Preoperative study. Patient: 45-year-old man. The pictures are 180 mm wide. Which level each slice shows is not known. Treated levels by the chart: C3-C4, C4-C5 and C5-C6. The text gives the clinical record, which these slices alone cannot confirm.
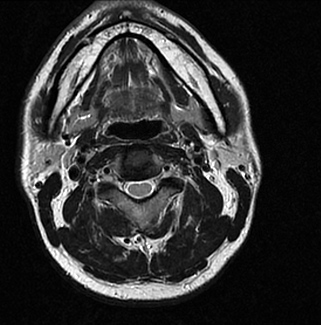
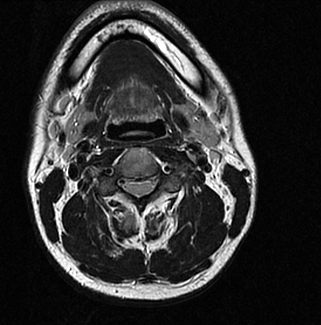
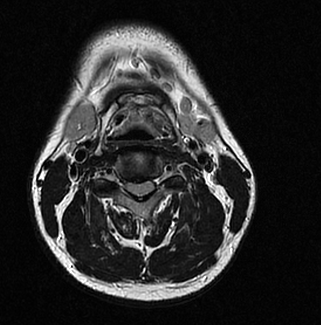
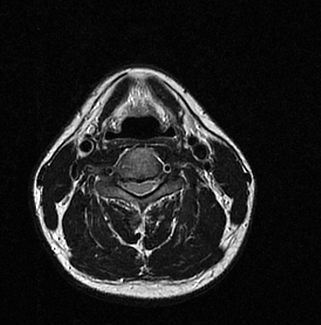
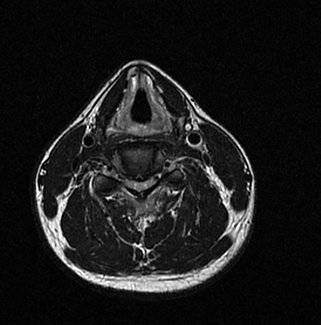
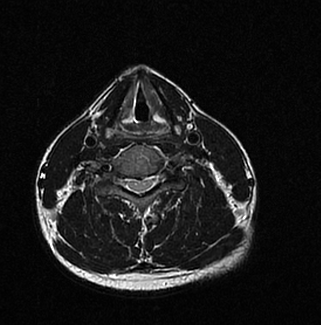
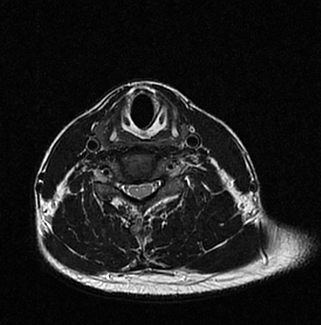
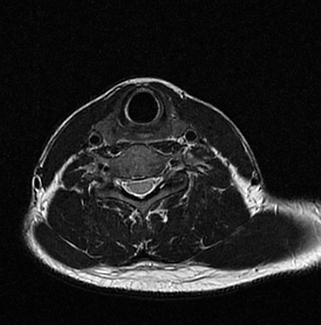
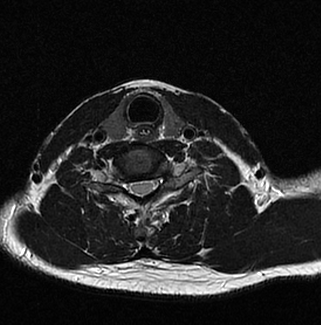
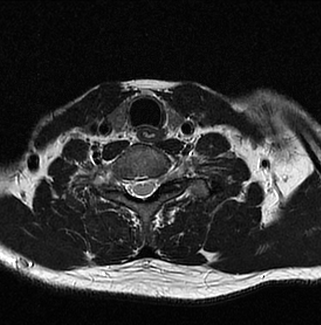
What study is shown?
Axial T2-weighted MRI of the cervical spine.
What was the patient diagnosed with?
Spondylosis of the cervical spine.
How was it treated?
Surgery was anterior cervical discectomy and fusion (ACDF).